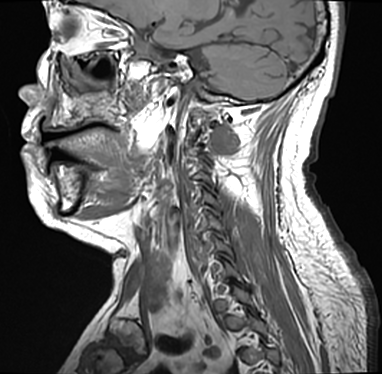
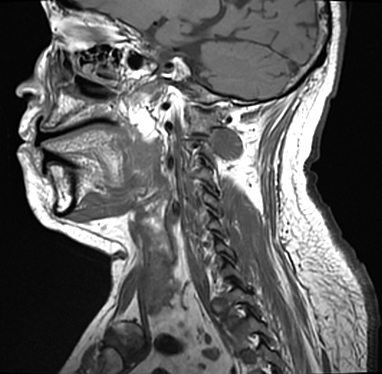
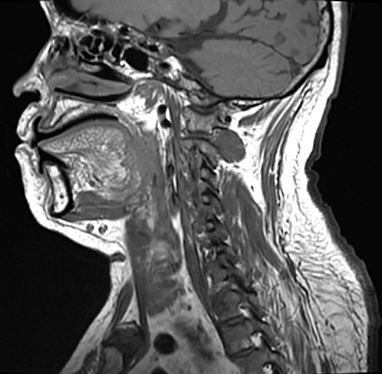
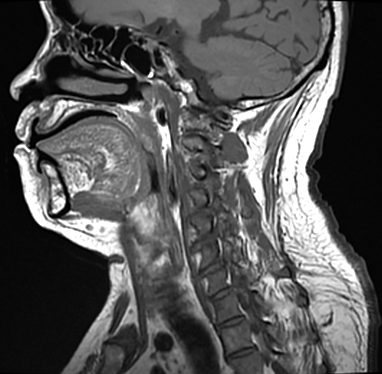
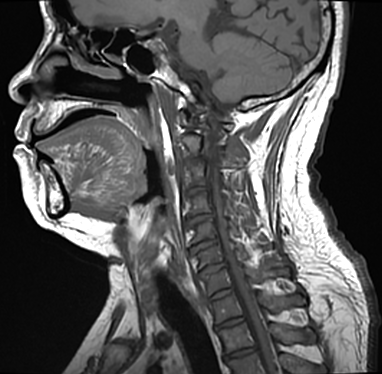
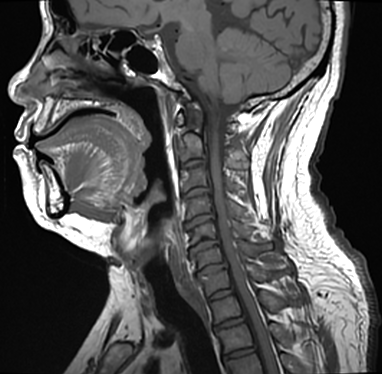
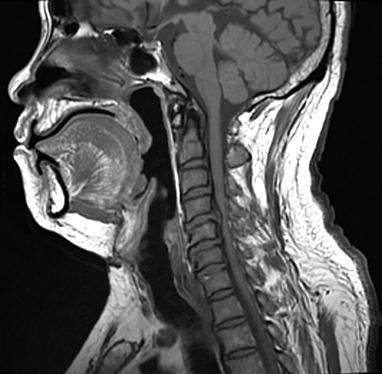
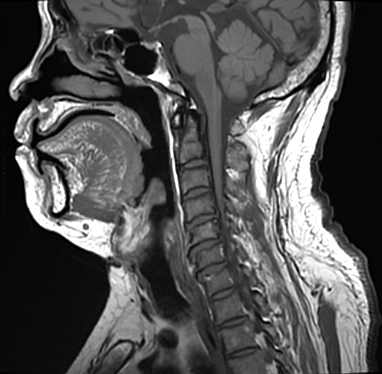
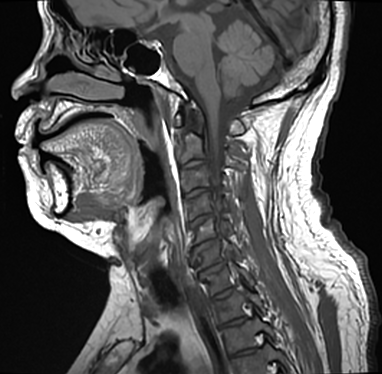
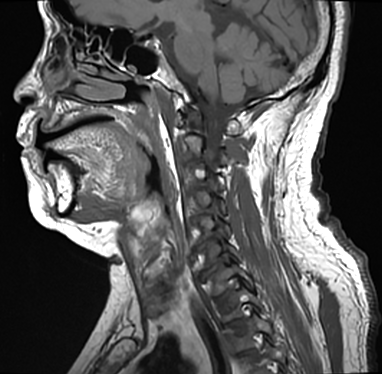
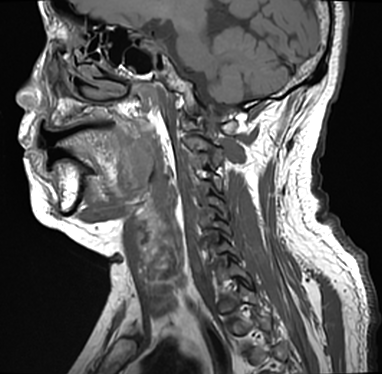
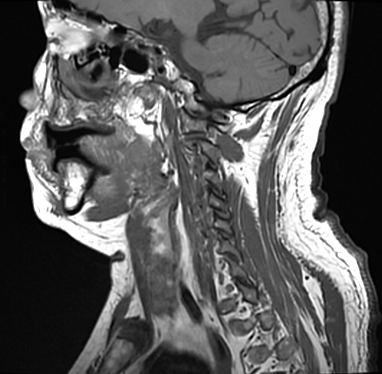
Images 1 to 12: sagittal T1 MRI.
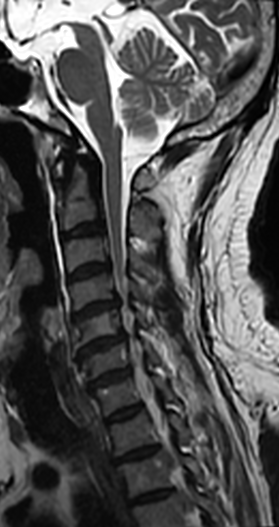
Image 13: sagittal T2-weighted MRI.
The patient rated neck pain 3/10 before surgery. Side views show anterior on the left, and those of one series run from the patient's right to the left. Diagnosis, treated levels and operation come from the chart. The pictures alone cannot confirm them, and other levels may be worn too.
The clinical diagnosis was cervical spondylosis. The treated levels are C4-5 and C5-6. Treatment: ACCF of C5 (C4-5 and C5-6).